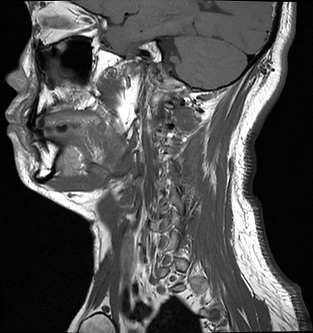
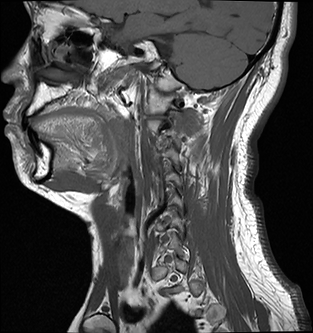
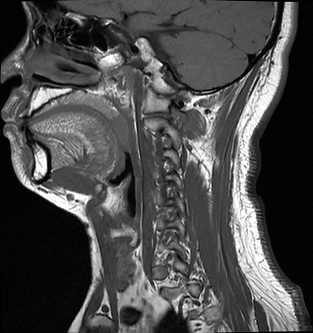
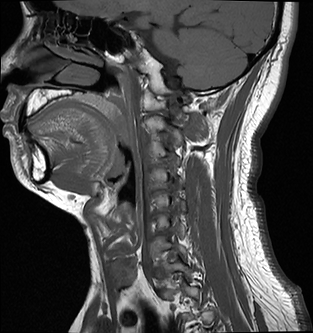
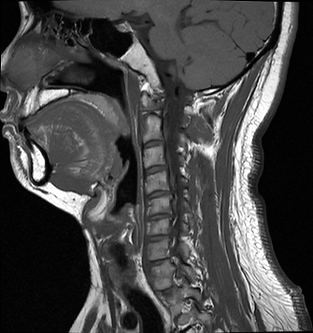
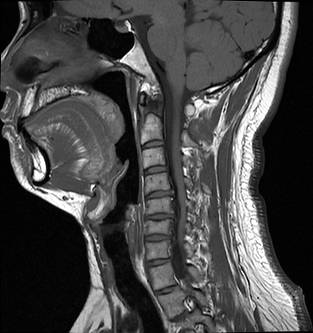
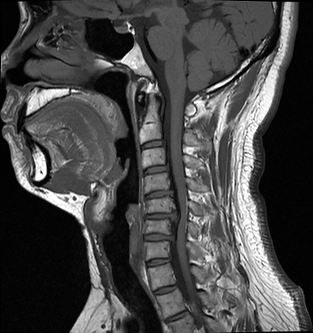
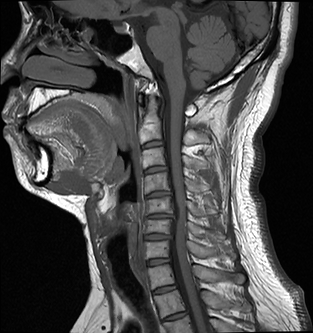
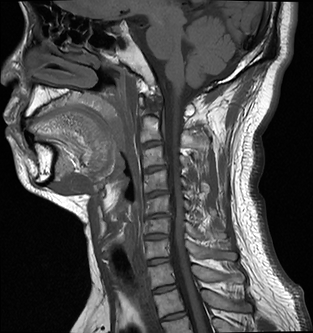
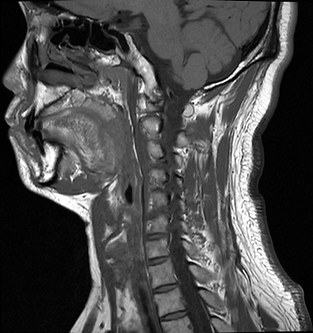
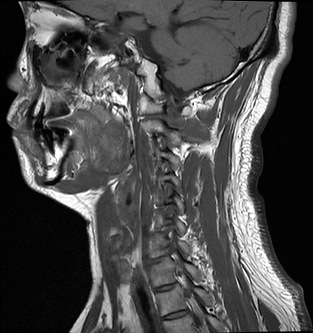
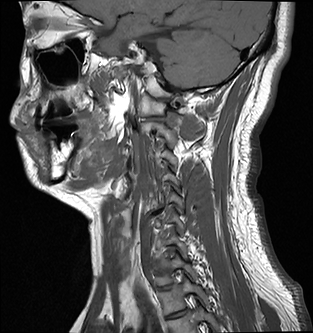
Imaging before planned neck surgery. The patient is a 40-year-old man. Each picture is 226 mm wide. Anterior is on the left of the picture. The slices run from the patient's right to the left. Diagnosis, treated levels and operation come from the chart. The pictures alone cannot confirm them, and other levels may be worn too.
This is a sagittal T1 MRI of the neck. The clinical diagnosis was mixed cervical spondylotic myelopathy and radiculopathy. Three disc levels were treated: C4-5, C5-6 and C6-7. The patient went on to combined ACDF and ACCF at C4-5, C5-6 and C6-7.